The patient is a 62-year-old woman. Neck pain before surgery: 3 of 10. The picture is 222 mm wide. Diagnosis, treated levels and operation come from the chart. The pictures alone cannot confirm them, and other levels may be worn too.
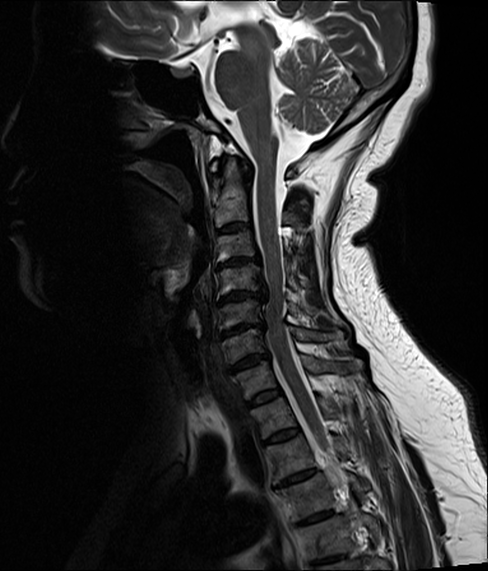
Cervical spine, T2-weighted MRI in the sagittal plane. The patient has cervical spondylosis. Surgery treated C4-5 and C5-6. Treatment: anterior corpectomy and fusion of C5 (C4-5 and C5-6).